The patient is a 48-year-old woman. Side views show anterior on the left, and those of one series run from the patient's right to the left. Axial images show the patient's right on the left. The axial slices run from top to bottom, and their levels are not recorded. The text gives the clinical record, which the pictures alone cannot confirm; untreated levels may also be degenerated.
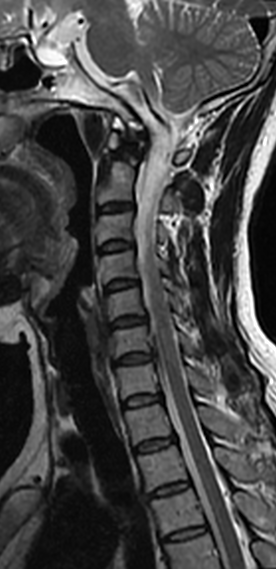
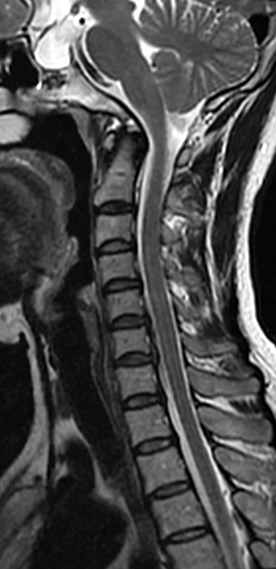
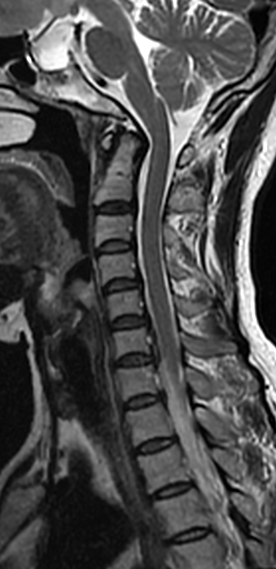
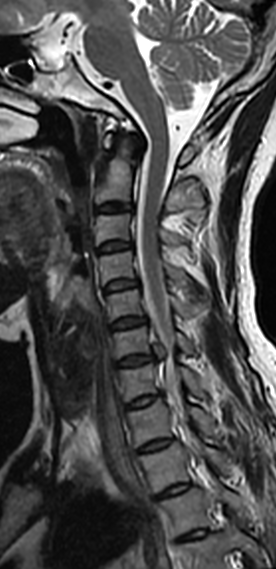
Images 1 to 4: T2-weighted MRI in the sagittal plane.
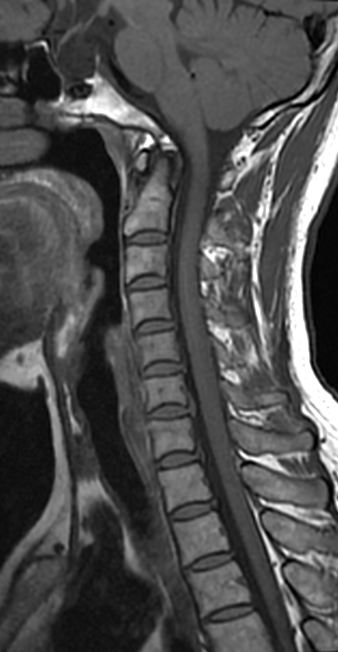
Image 5: sagittal T1 MRI.
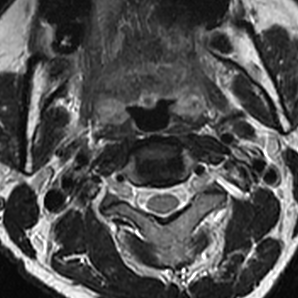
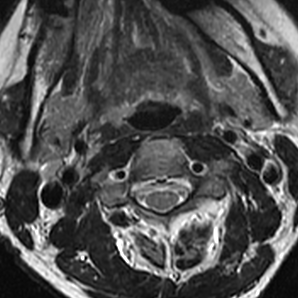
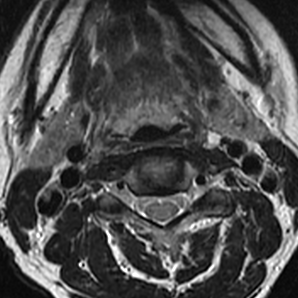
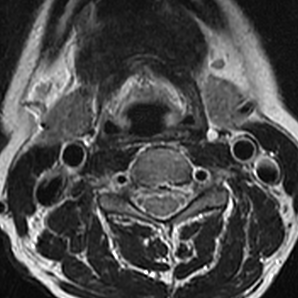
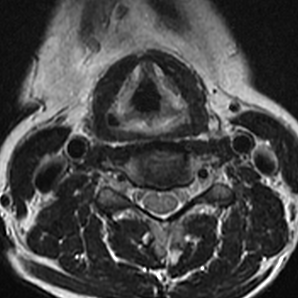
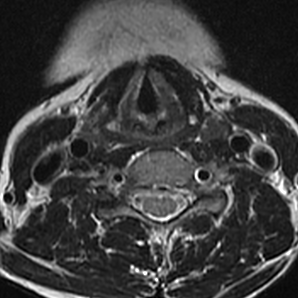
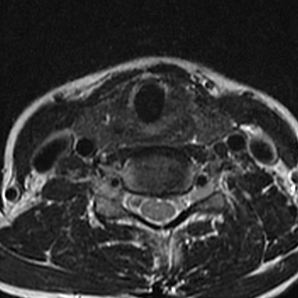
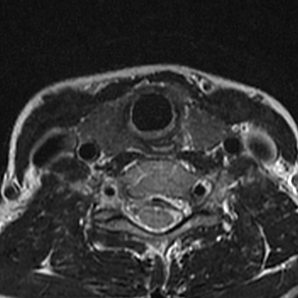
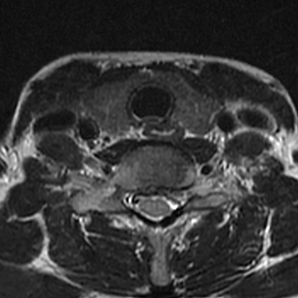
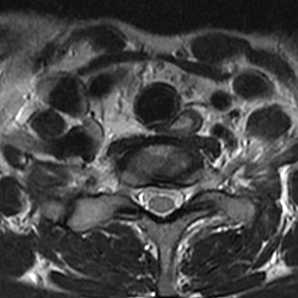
Images 6 to 15: axial T2-weighted MRI.
The patient has symptomatic cervical spondylosis. Two disc levels were treated: C5/C6 and C6/C7. Surgery was anterior cervical discectomy and fusion (ACDF) at C5/C6 and C6/C7.